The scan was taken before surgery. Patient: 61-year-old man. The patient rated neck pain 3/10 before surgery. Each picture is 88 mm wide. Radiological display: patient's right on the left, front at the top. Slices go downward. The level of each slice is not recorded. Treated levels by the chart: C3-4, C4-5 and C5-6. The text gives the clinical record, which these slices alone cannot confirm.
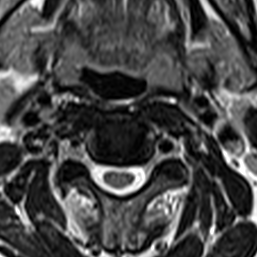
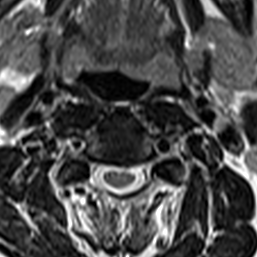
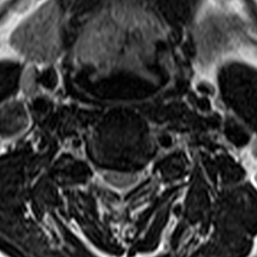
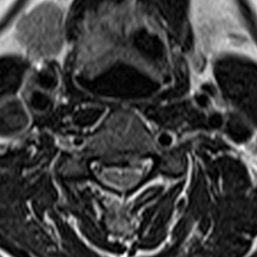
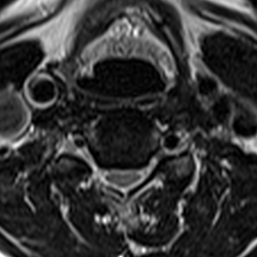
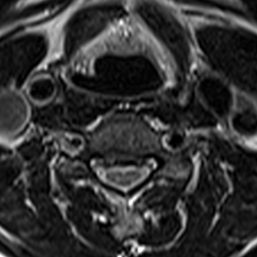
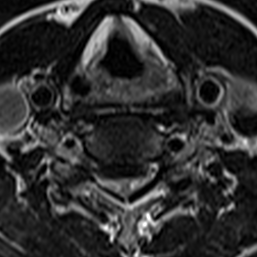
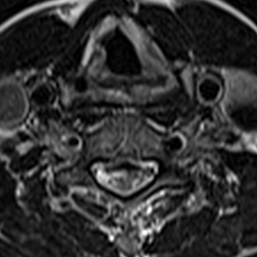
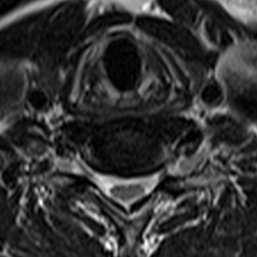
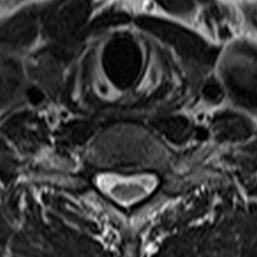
- Axial T2-weighted MRI of the cervical spine.
- The patient has cervical spondylosis.